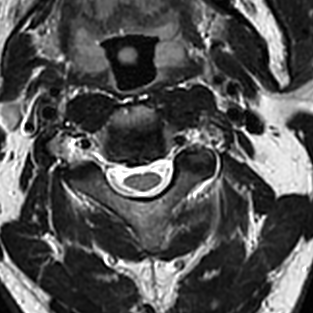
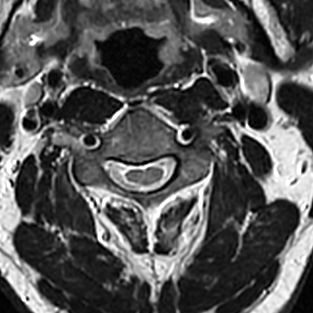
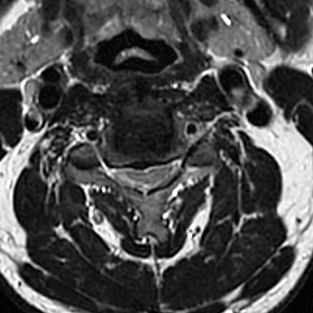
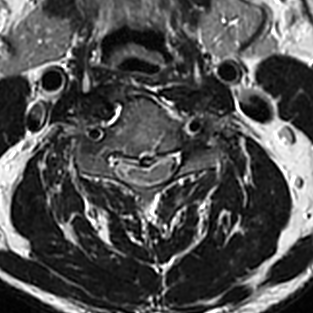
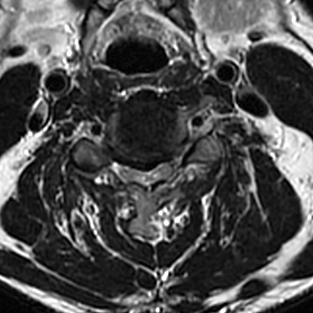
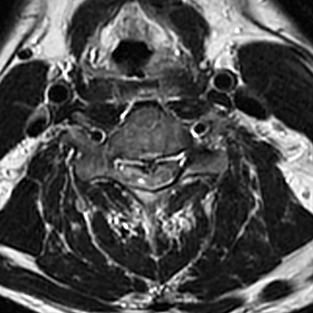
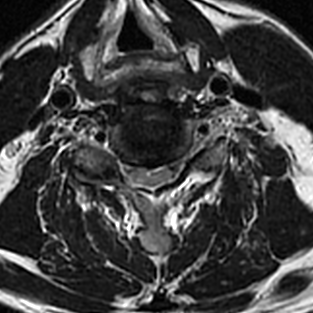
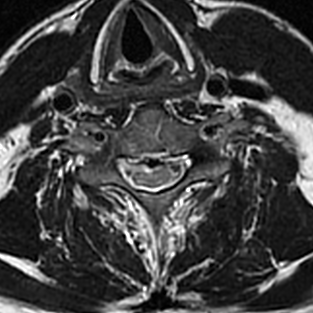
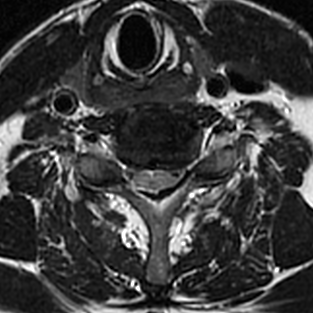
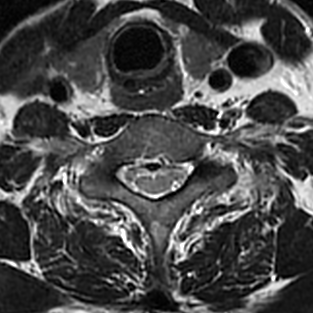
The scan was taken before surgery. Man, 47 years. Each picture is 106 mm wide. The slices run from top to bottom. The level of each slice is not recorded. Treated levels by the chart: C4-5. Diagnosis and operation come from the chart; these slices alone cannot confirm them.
- Cervical spine, T2-weighted MRI in the axial plane.
- The clinical diagnosis was cervical spondylosis.